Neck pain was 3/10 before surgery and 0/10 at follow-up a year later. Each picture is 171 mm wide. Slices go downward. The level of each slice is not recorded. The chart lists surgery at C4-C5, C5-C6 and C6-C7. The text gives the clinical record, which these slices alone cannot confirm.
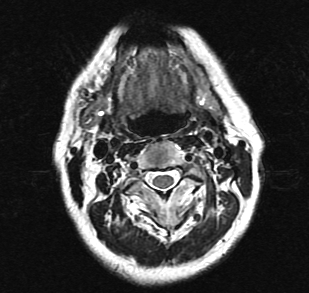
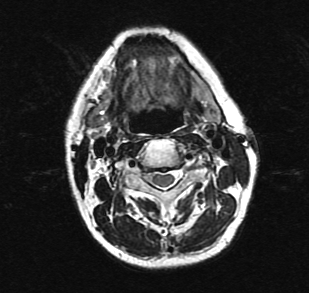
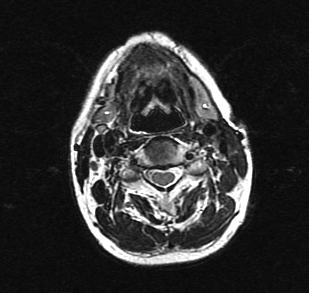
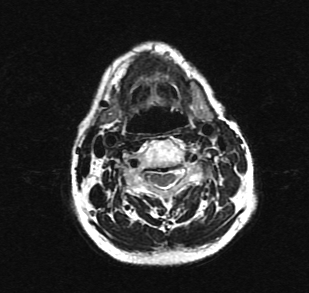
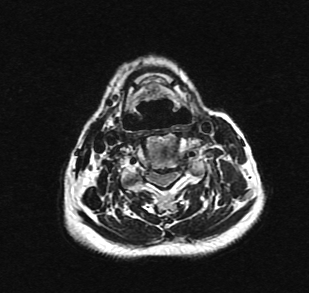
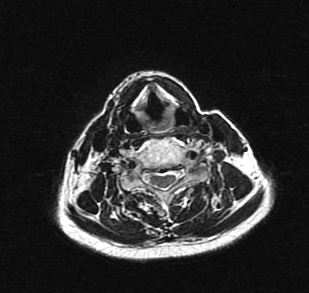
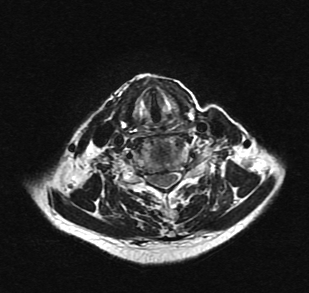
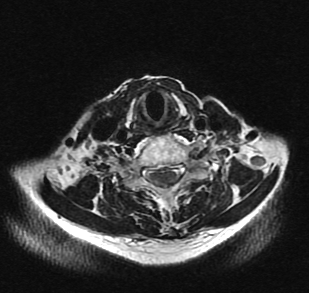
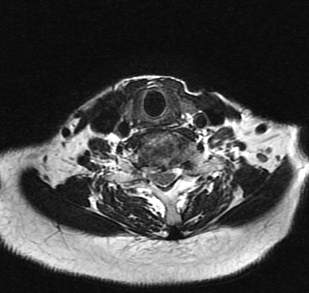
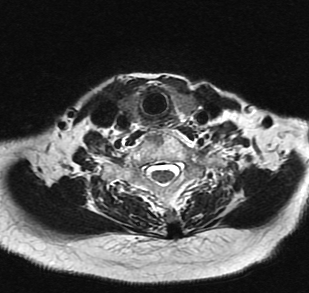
Cervical spine, transverse T2 MRI. Diagnosis: symptomatic cervical spondylosis. Surgery was ACDF.